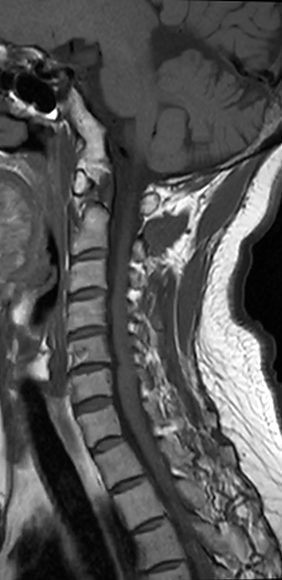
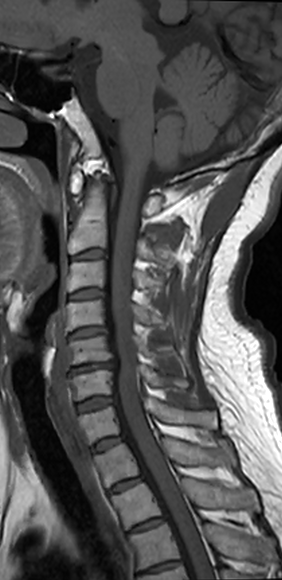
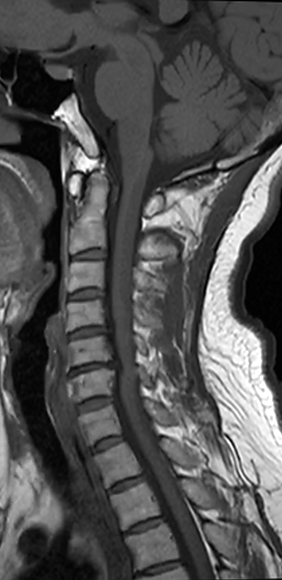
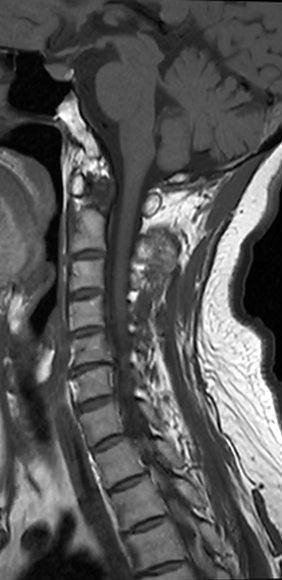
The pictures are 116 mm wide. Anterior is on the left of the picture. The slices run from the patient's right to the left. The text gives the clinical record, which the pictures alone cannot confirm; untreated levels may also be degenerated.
- This is a T1-weighted MRI in the sagittal plane of the neck.
- Diagnosis: spondylosis of the cervical spine.
- The levels chosen for surgery are C4-C5 and C5-C6.
- The patient went on to anterior cervical discectomy and fusion at C4-C5 and C5-C6.